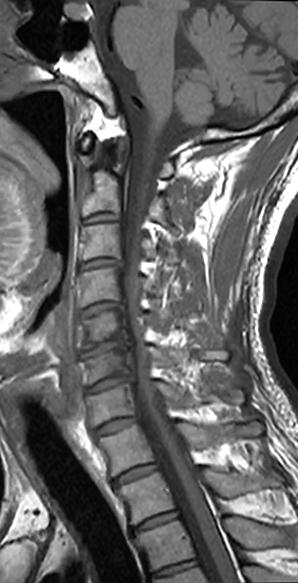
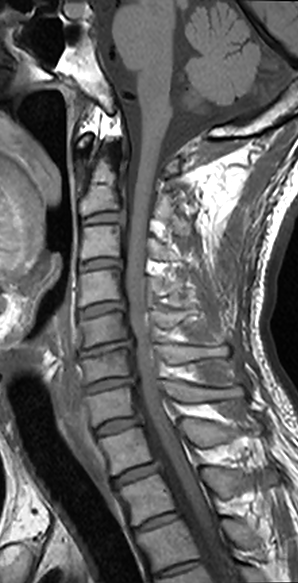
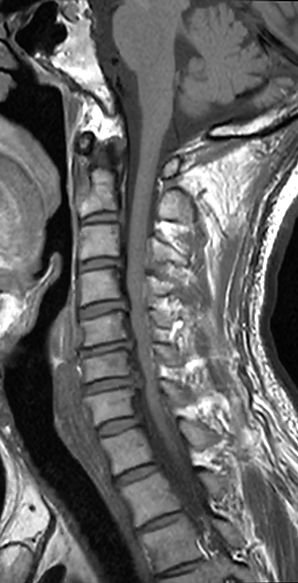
Images 1 to 3: T1-weighted MRI in the sagittal plane.
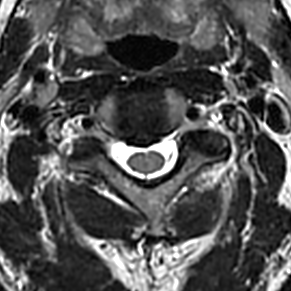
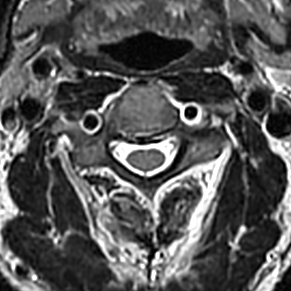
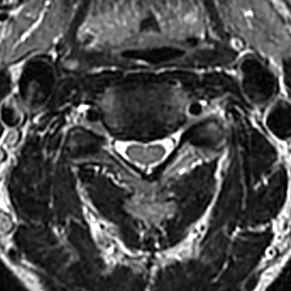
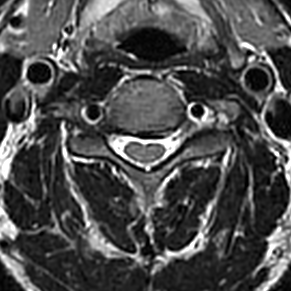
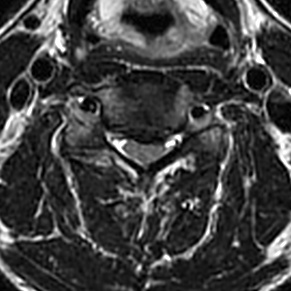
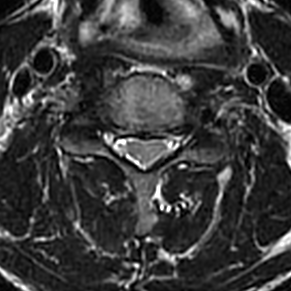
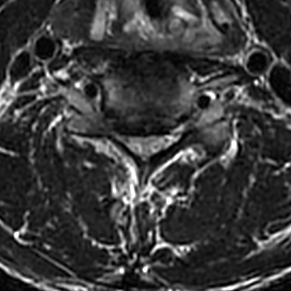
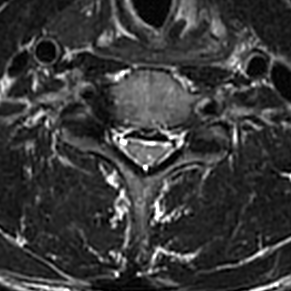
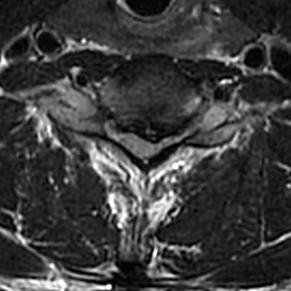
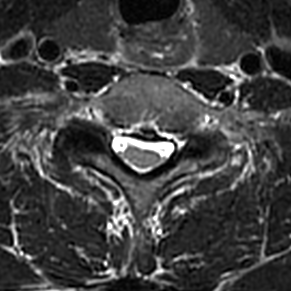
Images 4 to 13: axial T2-weighted MRI.
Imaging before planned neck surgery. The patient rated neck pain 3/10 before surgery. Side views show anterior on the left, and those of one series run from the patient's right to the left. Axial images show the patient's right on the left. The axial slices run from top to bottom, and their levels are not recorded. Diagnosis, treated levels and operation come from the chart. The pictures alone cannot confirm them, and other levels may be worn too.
- The patient has spondylosis of the cervical spine.
- Surgery treated C4-5, C5-6 and C6-7.
- The patient went on to anterior discectomy and fusion at C4-5, C5-6 and C6-7.